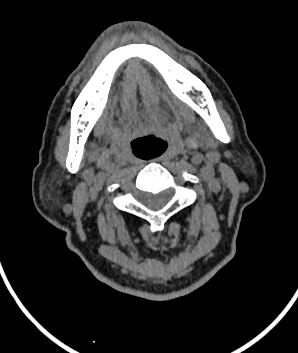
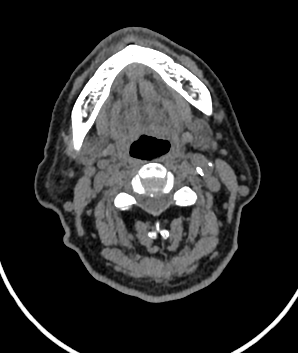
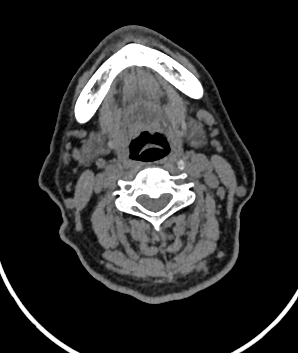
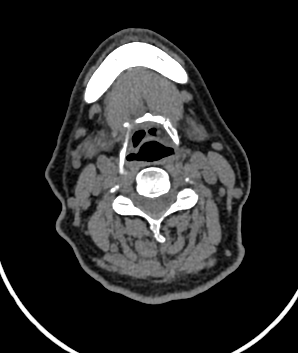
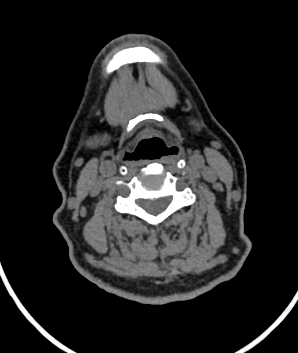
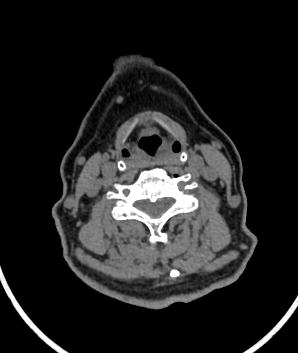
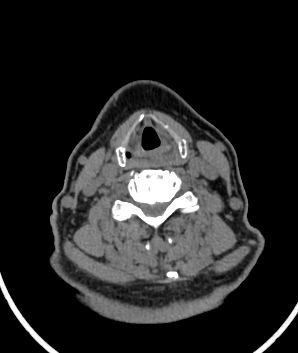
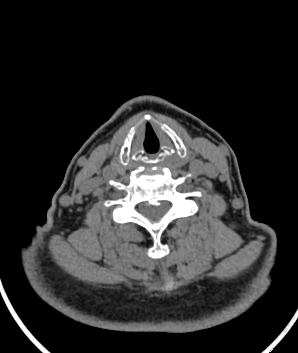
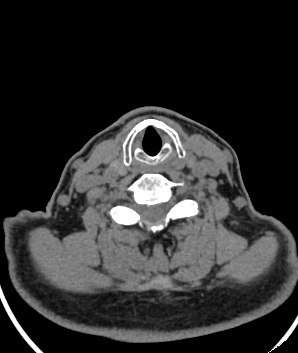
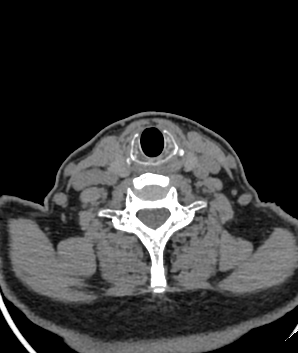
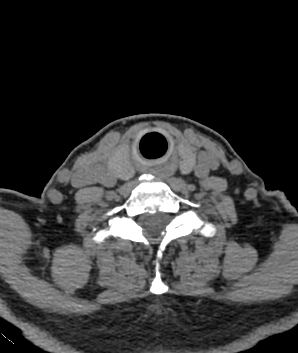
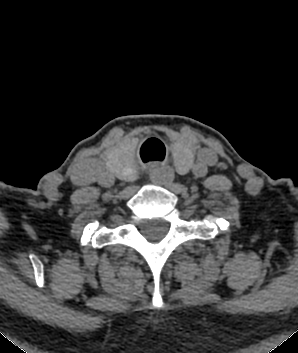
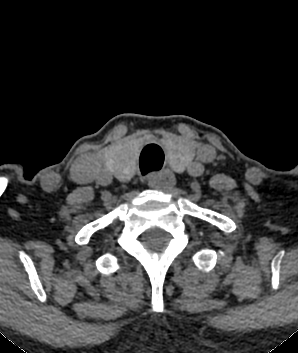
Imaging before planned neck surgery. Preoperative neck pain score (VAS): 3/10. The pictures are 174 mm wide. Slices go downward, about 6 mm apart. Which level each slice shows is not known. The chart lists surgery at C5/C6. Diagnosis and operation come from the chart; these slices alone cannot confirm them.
Axial CT in a soft-tissue window of the cervical spine. Clinical diagnosis: spondylosis of the cervical spine. Treatment: anterior cervical discectomy and fusion (ACDF).